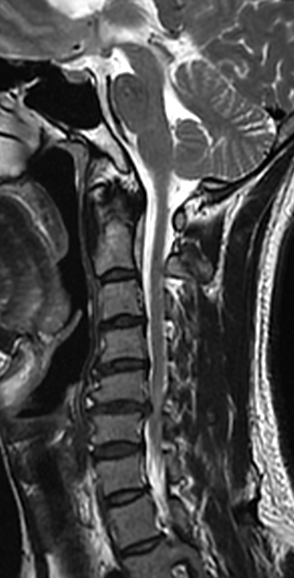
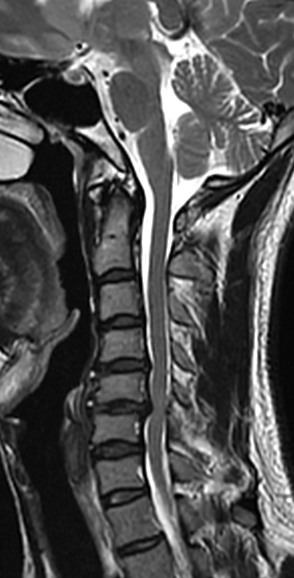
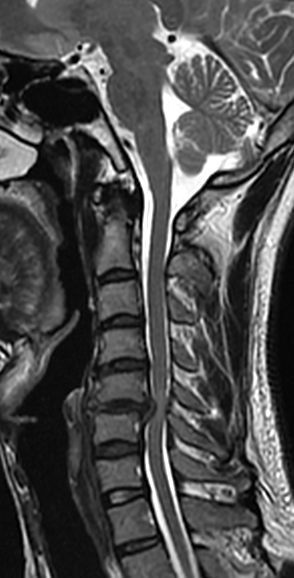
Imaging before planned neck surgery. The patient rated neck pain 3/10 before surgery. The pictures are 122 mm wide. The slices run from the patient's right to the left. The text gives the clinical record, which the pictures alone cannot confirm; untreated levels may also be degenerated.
{"study": "sagittal T2 MRI", "clinical_diagnosis": "symptomatic cervical spondylosis", "levels": ["C5-6"], "operation": "anterior cervical discectomy and fusion"}